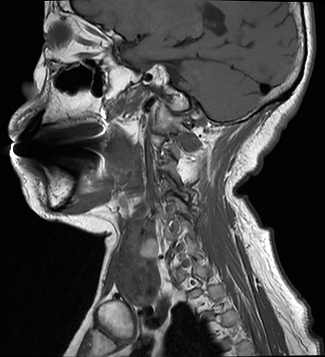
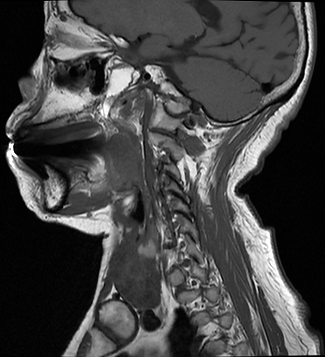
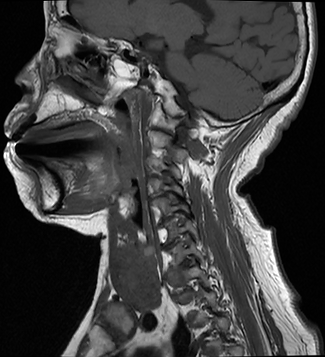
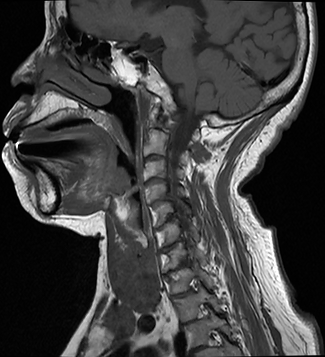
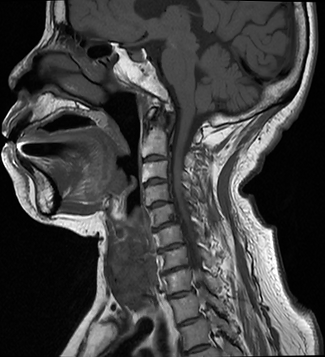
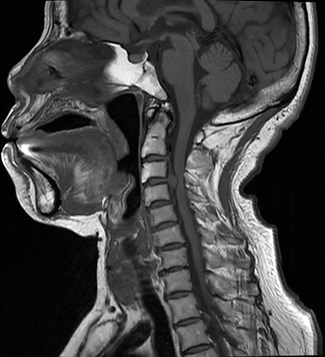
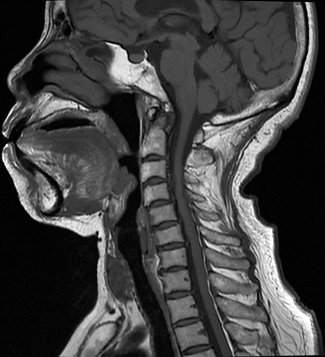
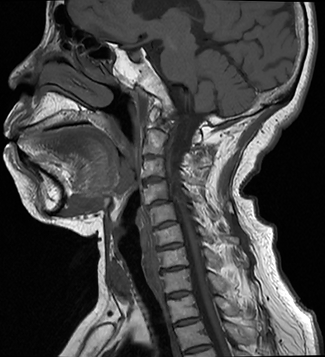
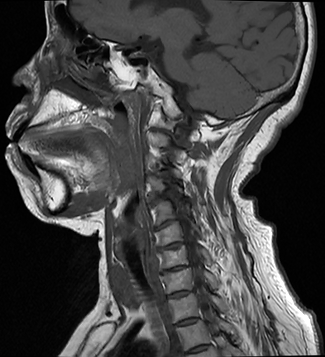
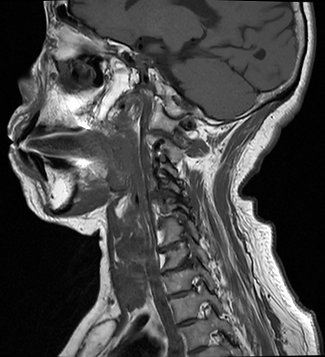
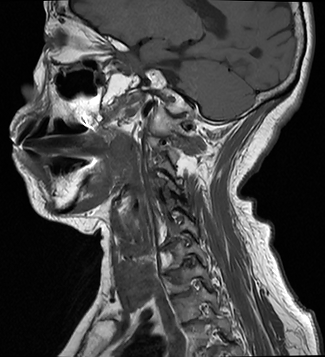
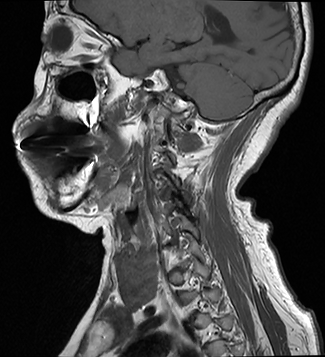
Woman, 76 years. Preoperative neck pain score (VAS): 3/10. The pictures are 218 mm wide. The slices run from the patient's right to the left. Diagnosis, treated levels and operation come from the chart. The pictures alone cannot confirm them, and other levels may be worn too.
Cervical spine, T1-weighted MRI in the sagittal plane. The patient has cervical spondylosis. Two disc levels were treated: C3/C4 and C4/C5.